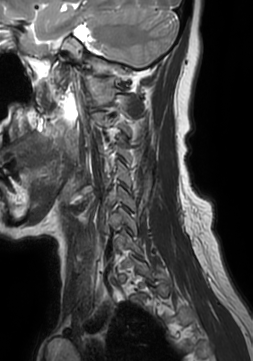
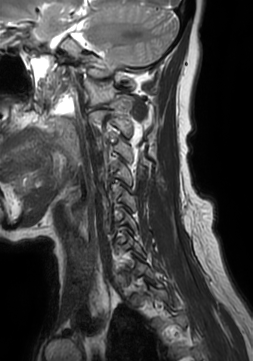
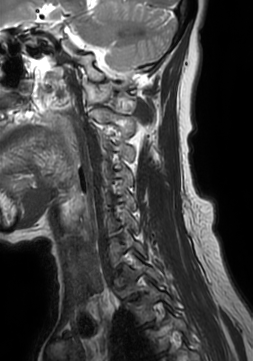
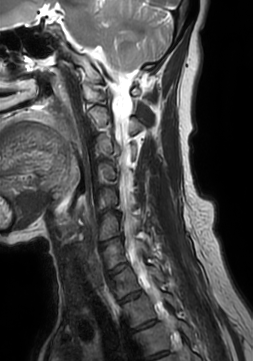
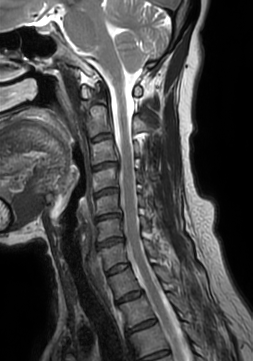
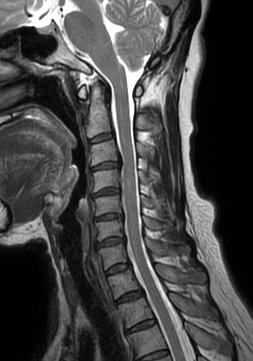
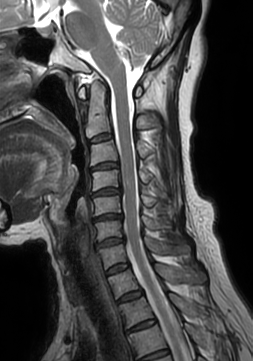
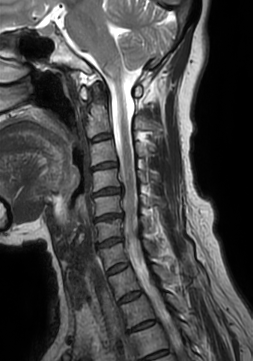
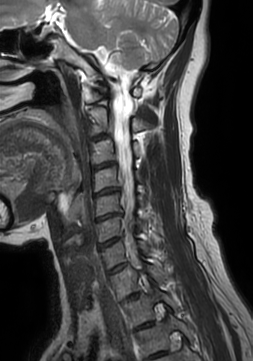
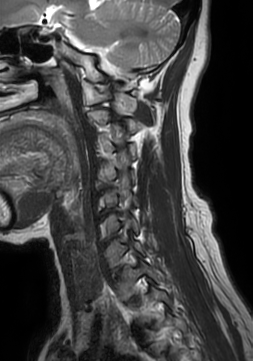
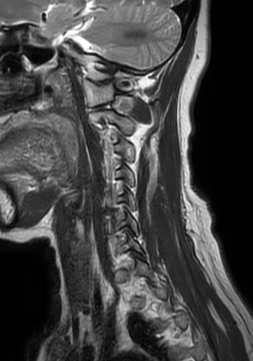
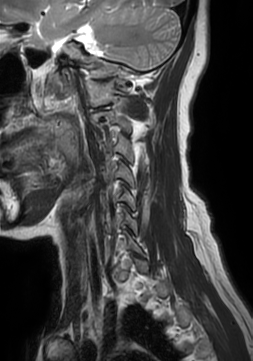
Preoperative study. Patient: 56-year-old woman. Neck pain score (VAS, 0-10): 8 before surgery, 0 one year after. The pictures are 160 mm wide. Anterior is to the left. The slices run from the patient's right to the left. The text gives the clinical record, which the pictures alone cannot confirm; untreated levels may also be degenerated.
This is a sagittal T2-weighted MRI of the neck. The clinical diagnosis was cervical spondylosis. Surgery treated C4-5. Treatment: anterior cervical discectomy and fusion (ACDF), C4-5.